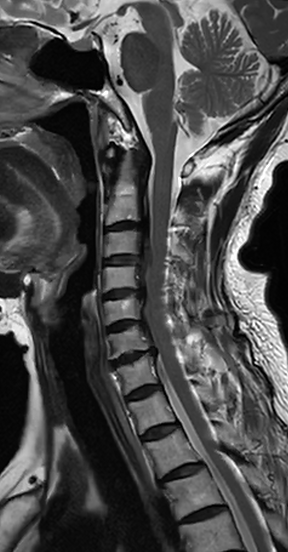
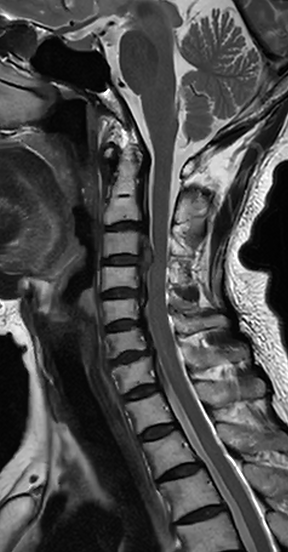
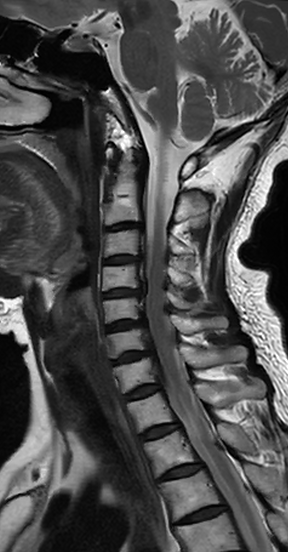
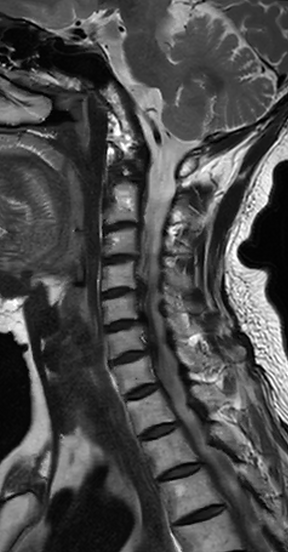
Images 1 to 4: sagittal T2 MRI.
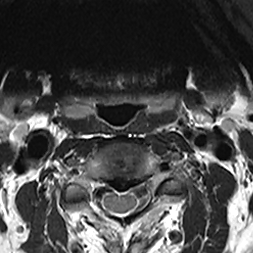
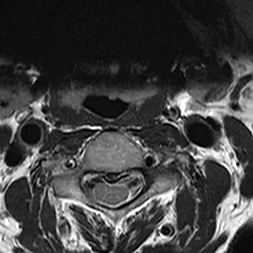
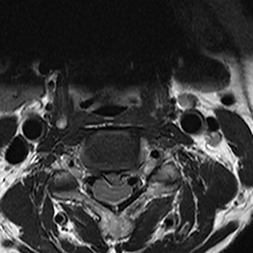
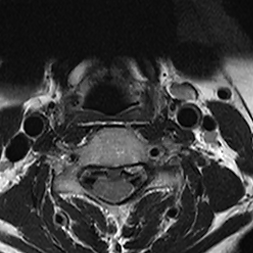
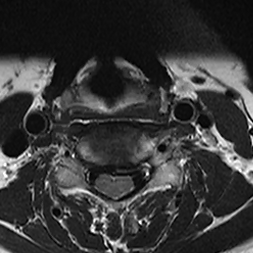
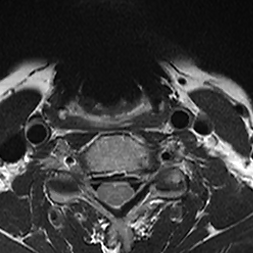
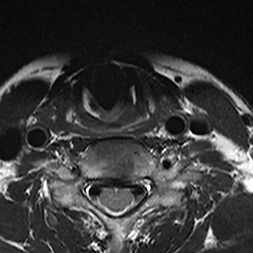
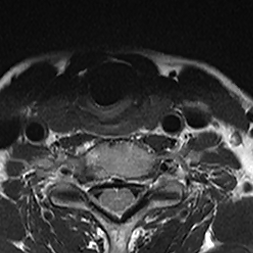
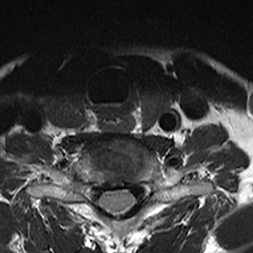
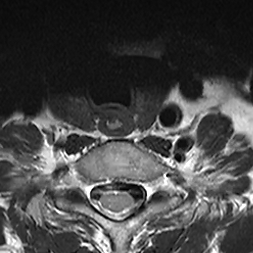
Images 5 to 14: transverse T2 MRI.
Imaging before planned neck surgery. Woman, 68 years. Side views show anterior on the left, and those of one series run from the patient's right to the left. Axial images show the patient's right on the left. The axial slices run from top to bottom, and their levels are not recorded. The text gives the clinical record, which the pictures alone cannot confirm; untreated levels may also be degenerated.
The clinical diagnosis was symptomatic cervical spondylosis. The levels chosen for surgery are C3/C4 and C4/C5.